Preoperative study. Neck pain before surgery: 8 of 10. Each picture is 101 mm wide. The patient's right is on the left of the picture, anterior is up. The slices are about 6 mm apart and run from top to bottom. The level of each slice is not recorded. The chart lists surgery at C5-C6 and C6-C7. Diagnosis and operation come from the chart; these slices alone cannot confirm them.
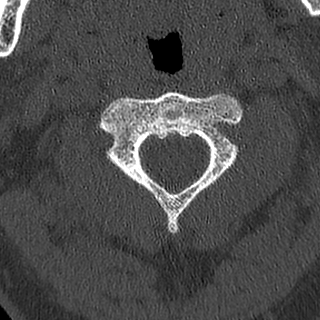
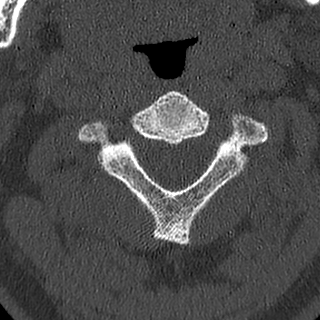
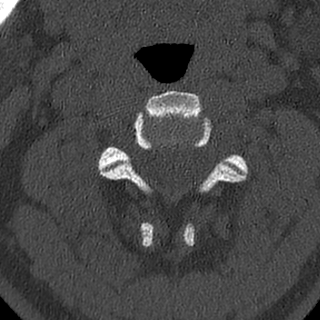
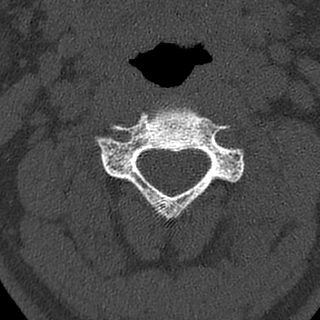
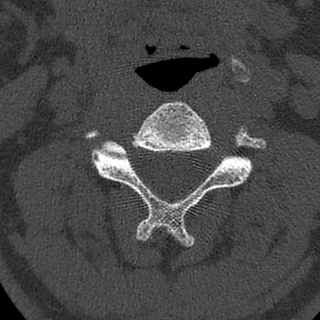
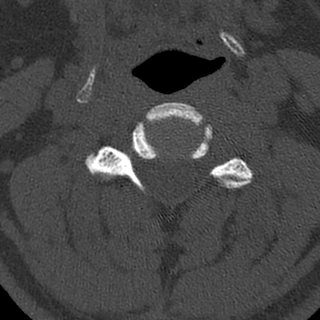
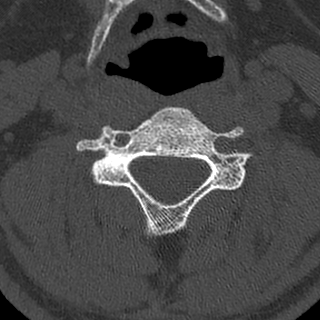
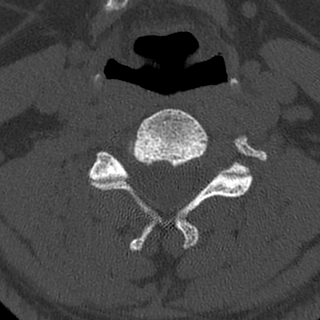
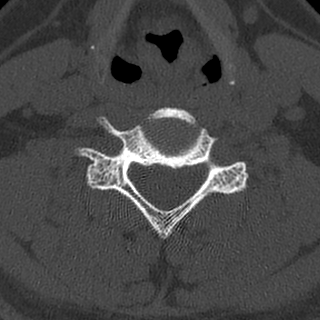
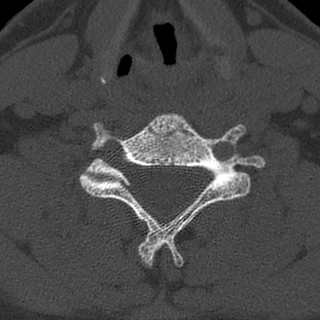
Study: Cervical spine, axial CT.
The patient has spondylosis of the cervical spine.